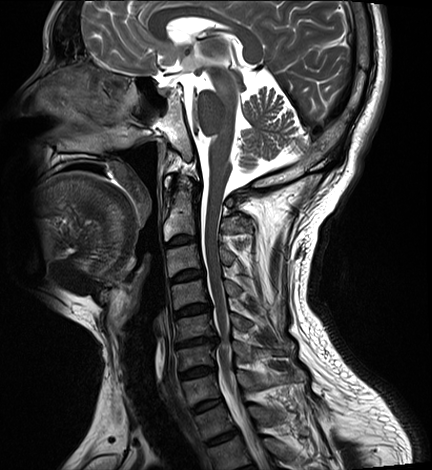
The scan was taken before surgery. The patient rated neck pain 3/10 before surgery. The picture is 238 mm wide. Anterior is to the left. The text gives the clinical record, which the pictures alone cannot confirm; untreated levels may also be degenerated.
Sagittal T2 MRI of the cervical spine. Clinical diagnosis: cervical spondylosis. One disc level was treated: C5/C6. Surgery was anterior cervical discectomy and fusion (ACDF) at C5/C6.